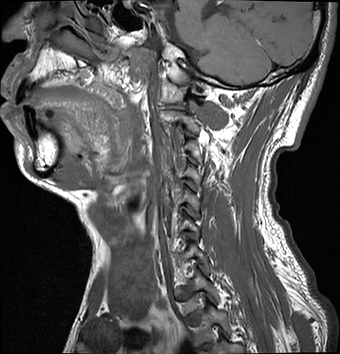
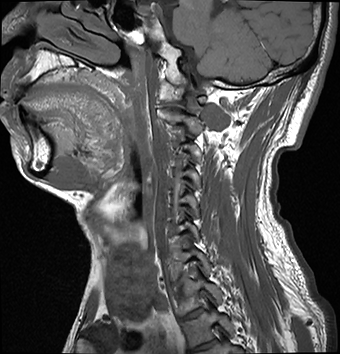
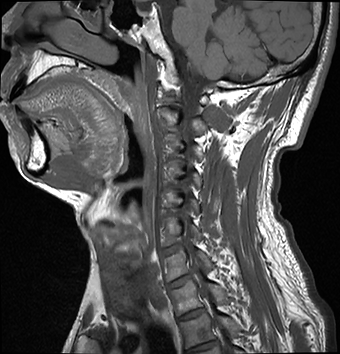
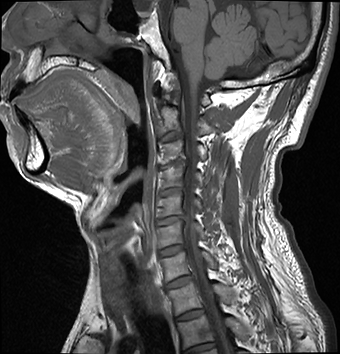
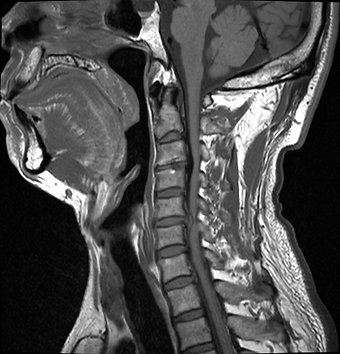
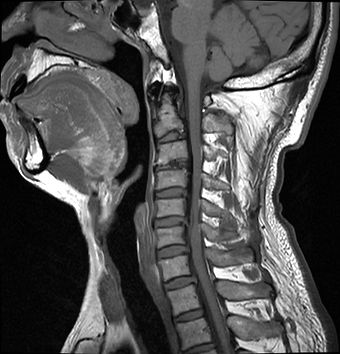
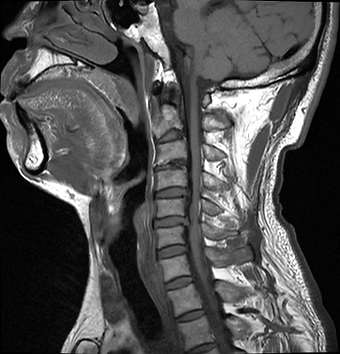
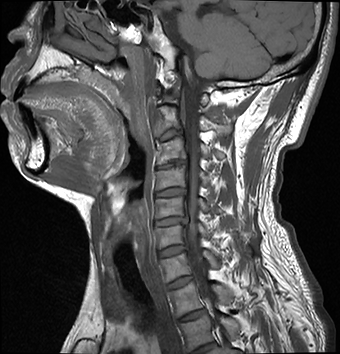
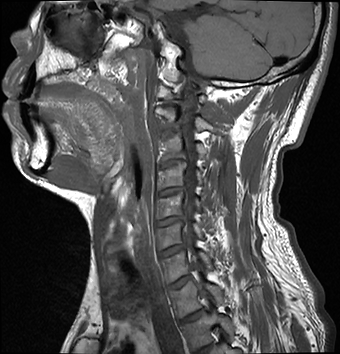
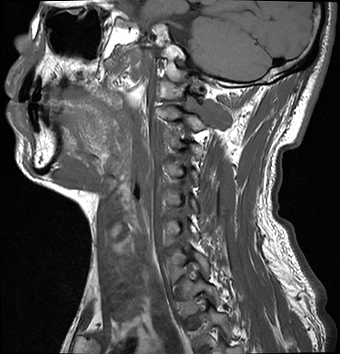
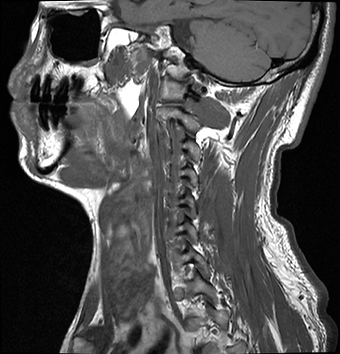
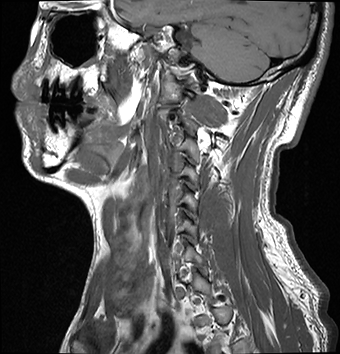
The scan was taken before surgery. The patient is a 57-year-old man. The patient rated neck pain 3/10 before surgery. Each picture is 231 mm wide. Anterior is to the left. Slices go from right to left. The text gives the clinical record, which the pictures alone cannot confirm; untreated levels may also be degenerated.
Sagittal T1 MRI of the cervical spine. The patient has spondylosis of the cervical spine. Surgery treated C5-6. Surgery was ACDF at C5-6.